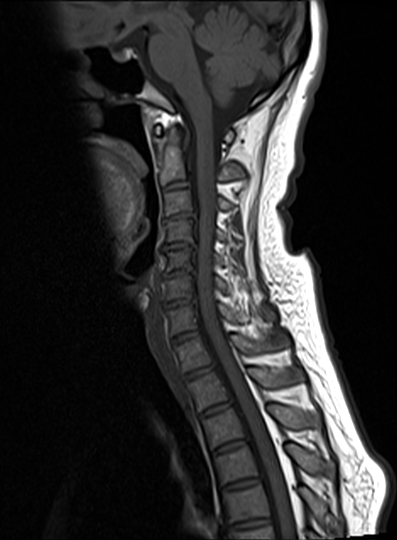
Image 1: sagittal T1 MRI.
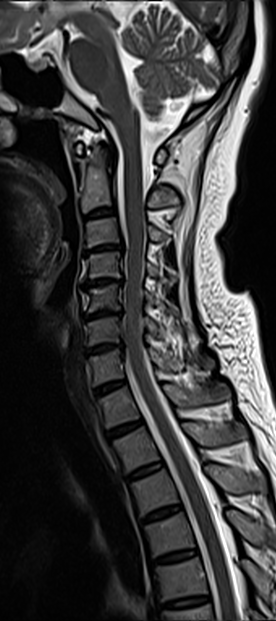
Image 2: sagittal T2-weighted MRI.
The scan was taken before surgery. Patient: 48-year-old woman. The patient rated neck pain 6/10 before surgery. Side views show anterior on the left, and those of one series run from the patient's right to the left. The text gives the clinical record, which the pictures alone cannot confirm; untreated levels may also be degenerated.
The clinical diagnosis was cervical spondylosis. Surgery treated C4/C5 and C5/C6. The patient went on to anterior cervical discectomy and fusion at C4/C5 and C5/C6.